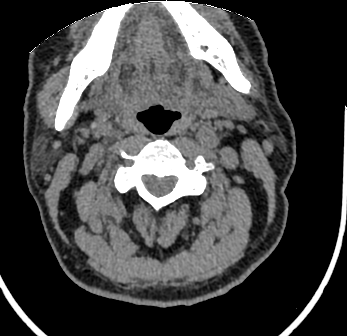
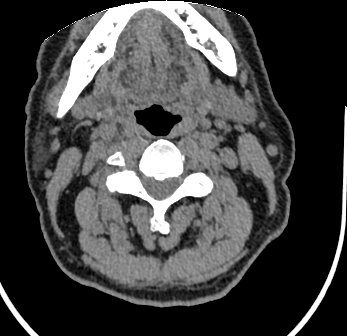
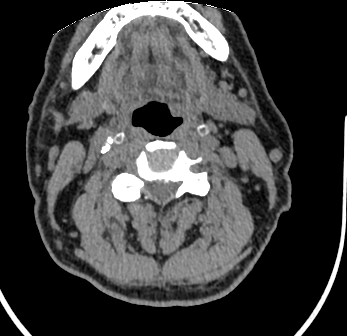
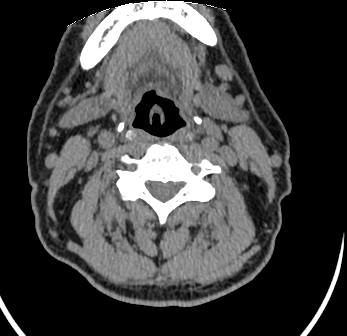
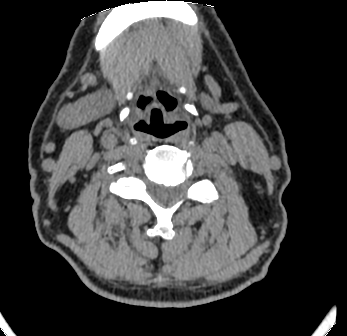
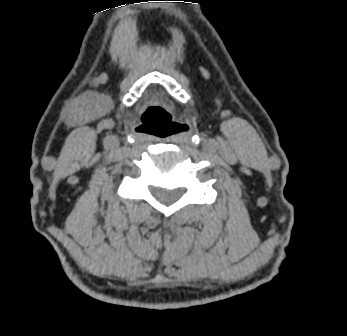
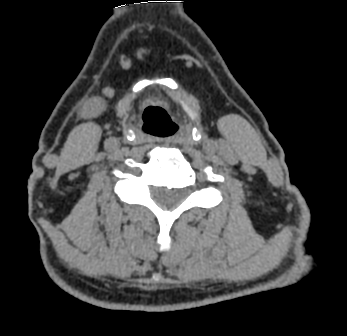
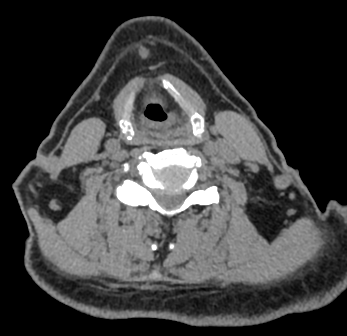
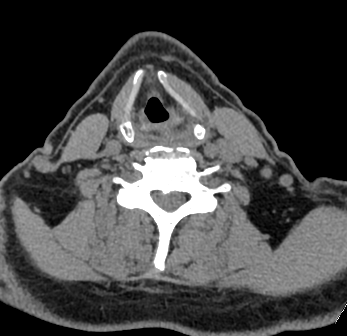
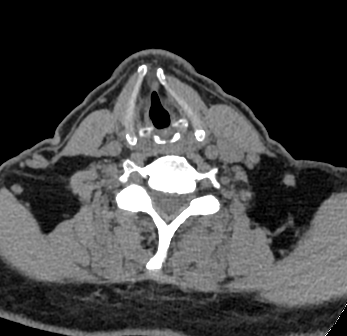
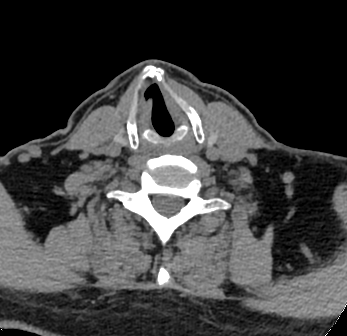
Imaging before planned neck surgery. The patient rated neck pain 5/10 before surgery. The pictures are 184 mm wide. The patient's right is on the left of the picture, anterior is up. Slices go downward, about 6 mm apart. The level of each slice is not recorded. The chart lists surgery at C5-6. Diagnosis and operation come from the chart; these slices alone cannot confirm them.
Study: Cervical spine, axial CT in a soft-tissue window.
Clinical diagnosis: cervical spondylosis. The patient went on to anterior cervical discectomy and fusion (ACDF).